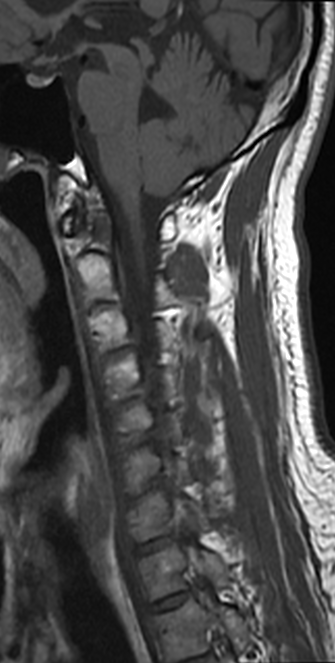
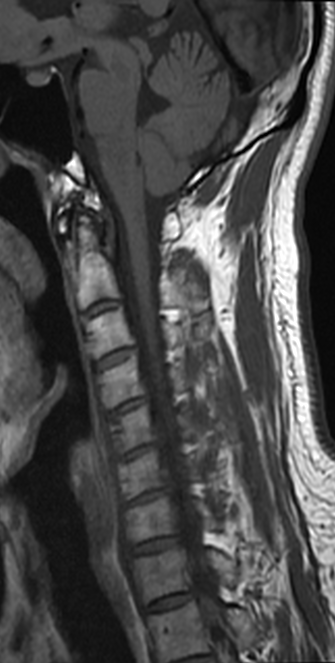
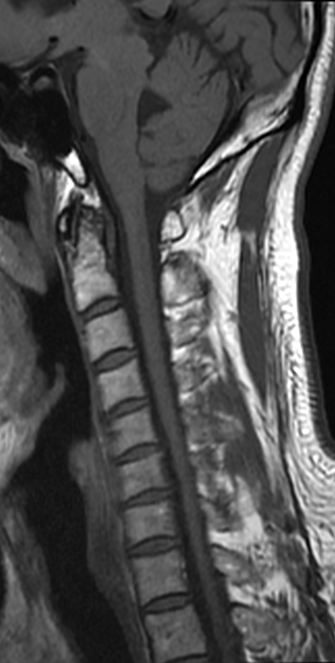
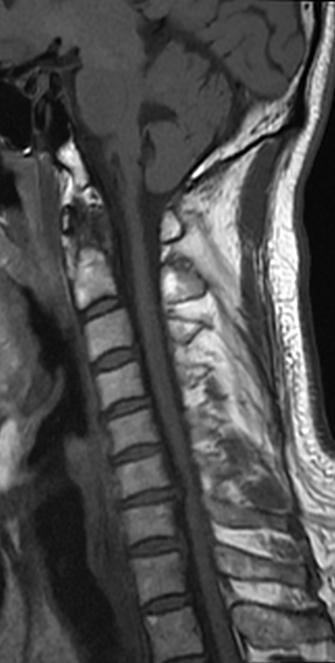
Images 1 to 4: sagittal T1-weighted MRI.
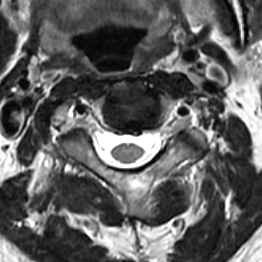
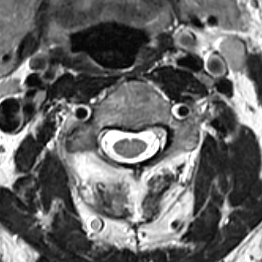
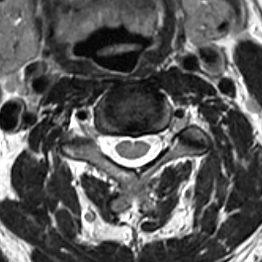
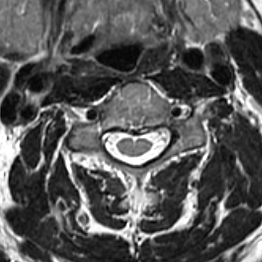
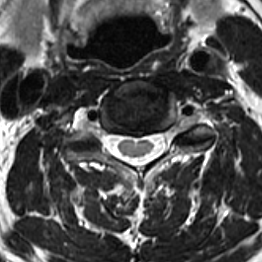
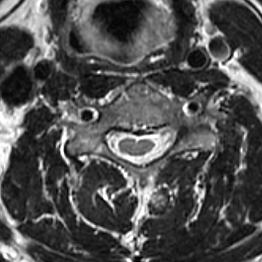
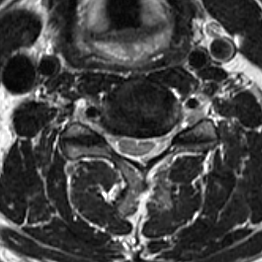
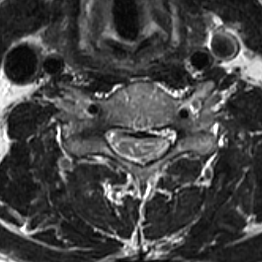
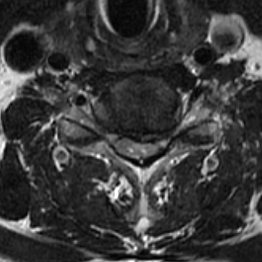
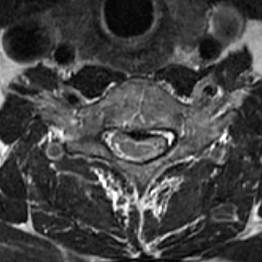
Images 5 to 14: transverse T2 MRI.
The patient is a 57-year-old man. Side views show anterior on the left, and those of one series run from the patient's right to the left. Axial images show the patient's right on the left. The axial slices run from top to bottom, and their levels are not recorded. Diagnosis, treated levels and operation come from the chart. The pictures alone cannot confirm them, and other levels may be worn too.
Clinical diagnosis: spondylosis of the cervical spine. Two disc levels were treated: C5-C6 and C6-C7.